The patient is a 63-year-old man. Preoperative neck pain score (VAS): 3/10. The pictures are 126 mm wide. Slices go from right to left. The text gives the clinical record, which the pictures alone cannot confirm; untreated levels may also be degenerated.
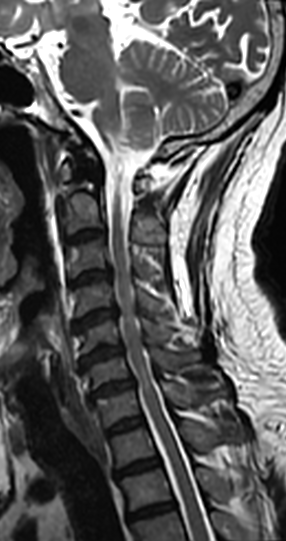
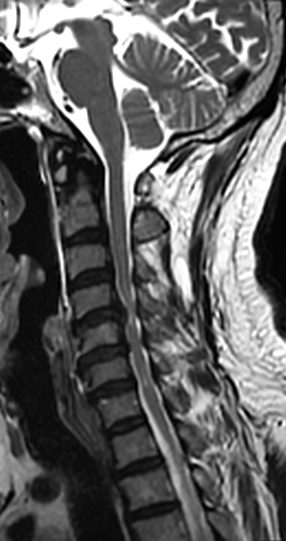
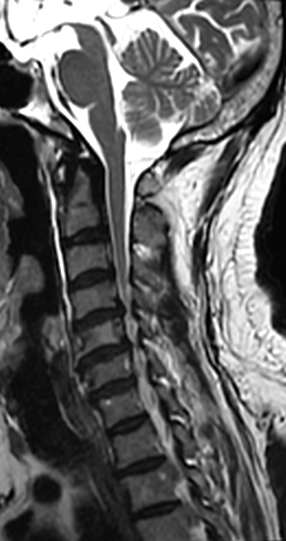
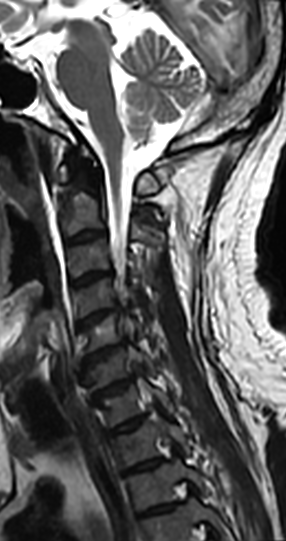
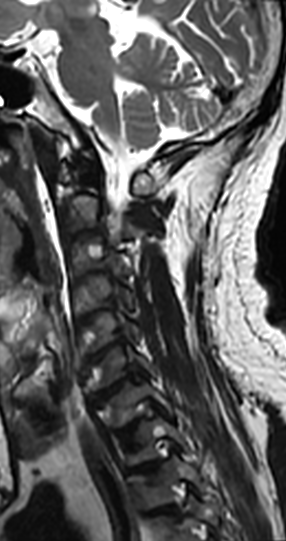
- This is a T2-weighted MRI in the sagittal plane of the neck.
- The patient has spondylosis of the cervical spine.
- The levels chosen for surgery are C4/C5 and C5/C6.
- Treatment: anterior cervical corpectomy and fusion (ACCF) of C5 (C4/C5 and C5/C6).